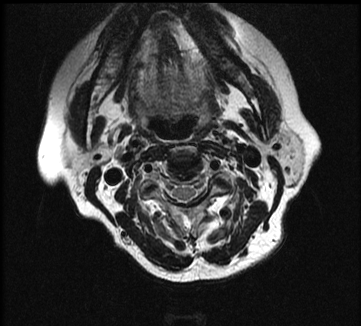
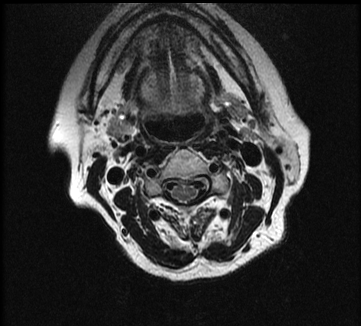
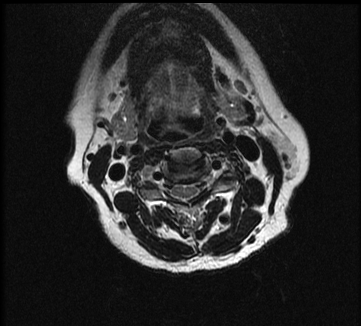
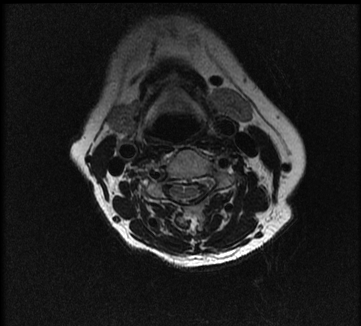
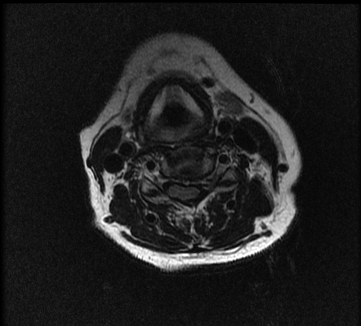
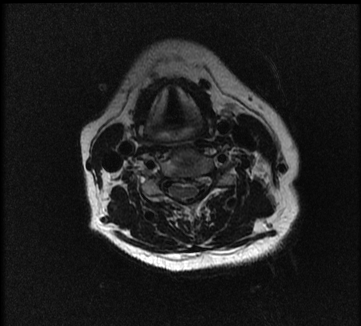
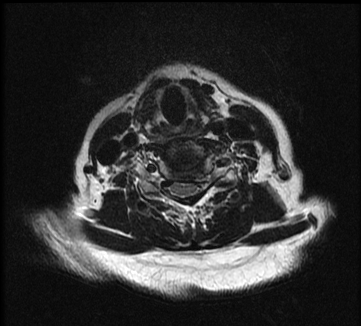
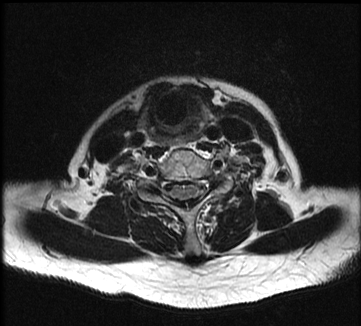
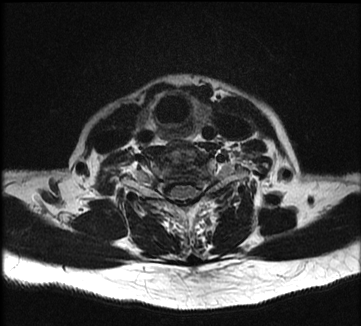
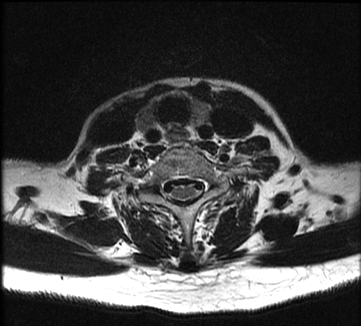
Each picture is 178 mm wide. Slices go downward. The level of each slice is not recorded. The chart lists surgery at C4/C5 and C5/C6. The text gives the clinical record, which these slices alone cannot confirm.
Transverse T2 MRI of the cervical spine. Diagnosis: symptomatic cervical spondylosis. The patient went on to anterior cervical discectomy and fusion (ACDF).